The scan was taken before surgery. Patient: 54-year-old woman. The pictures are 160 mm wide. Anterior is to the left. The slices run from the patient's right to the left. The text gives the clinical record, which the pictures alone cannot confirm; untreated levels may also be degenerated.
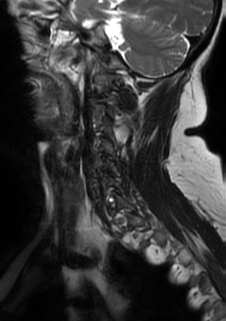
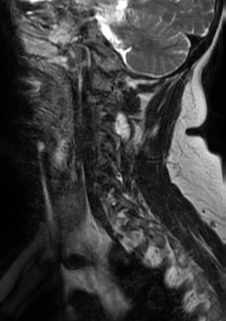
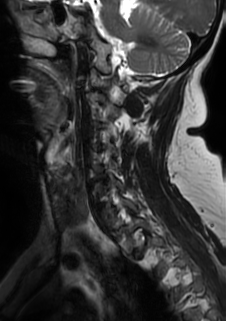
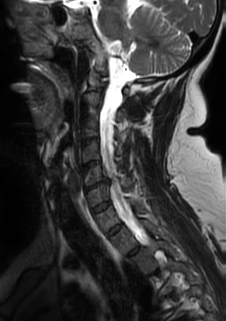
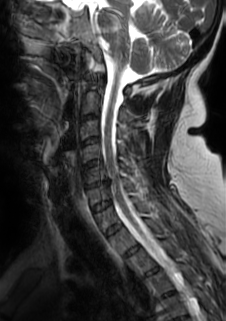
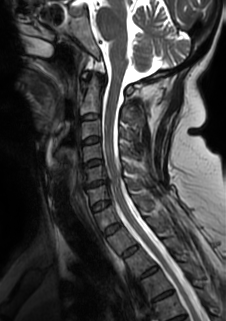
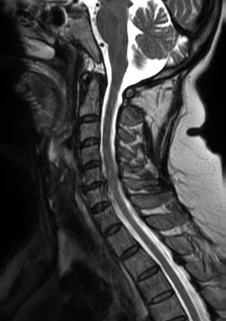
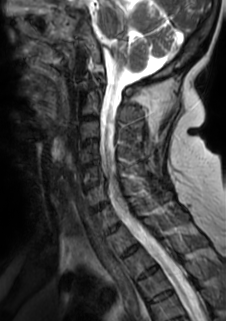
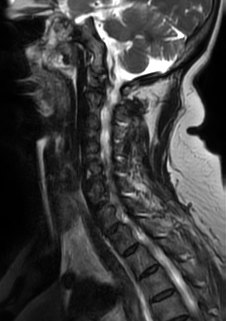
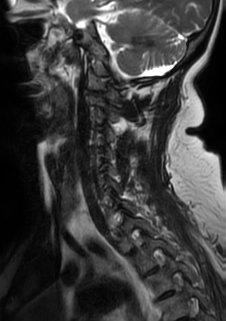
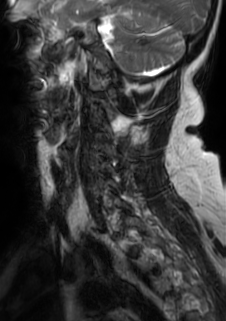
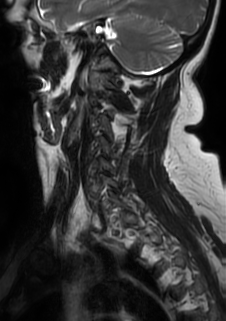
This is a T2-weighted MRI in the sagittal plane of the neck. Diagnosis: spondylosis of the cervical spine. One disc level was treated: C5-6. The patient went on to ACDF at C5-6.